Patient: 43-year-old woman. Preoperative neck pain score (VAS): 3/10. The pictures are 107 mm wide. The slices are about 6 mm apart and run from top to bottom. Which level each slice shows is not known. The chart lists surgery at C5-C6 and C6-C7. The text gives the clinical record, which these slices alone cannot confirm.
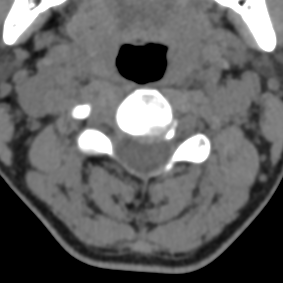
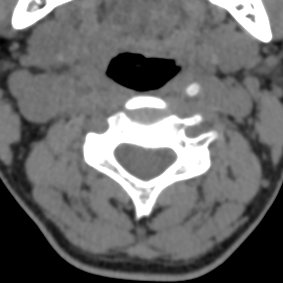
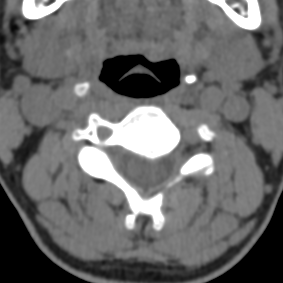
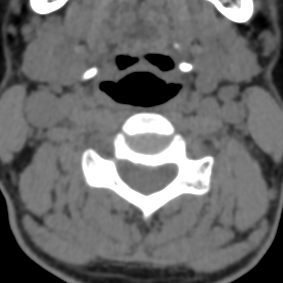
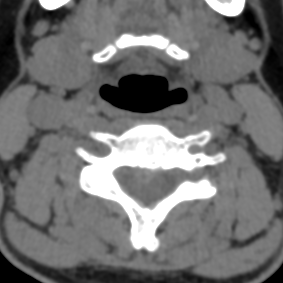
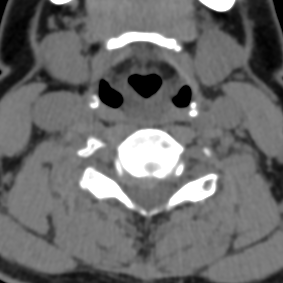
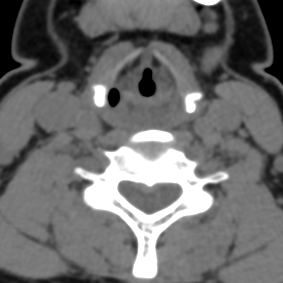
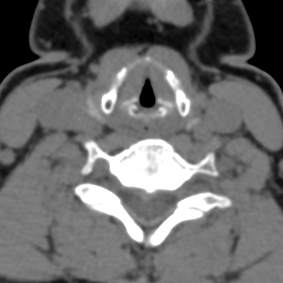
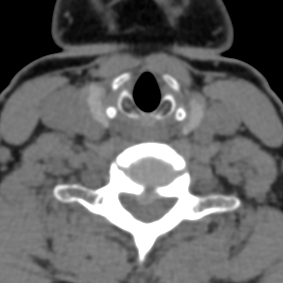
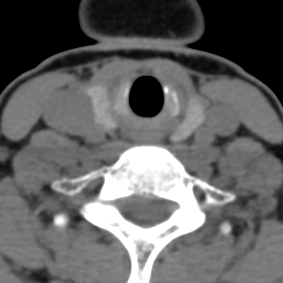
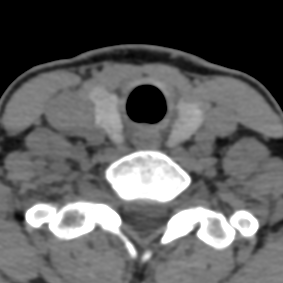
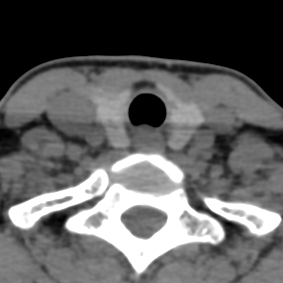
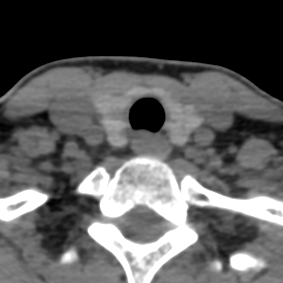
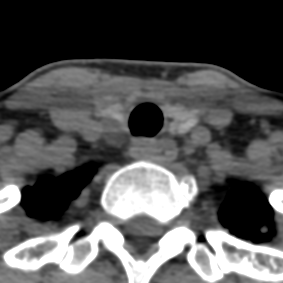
Axial CT of the cervical spine. The clinical diagnosis was spondylosis of the cervical spine. Treatment: ACDF.